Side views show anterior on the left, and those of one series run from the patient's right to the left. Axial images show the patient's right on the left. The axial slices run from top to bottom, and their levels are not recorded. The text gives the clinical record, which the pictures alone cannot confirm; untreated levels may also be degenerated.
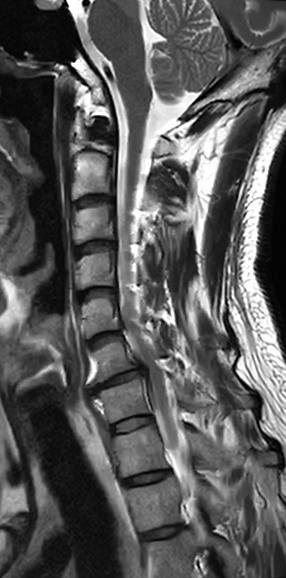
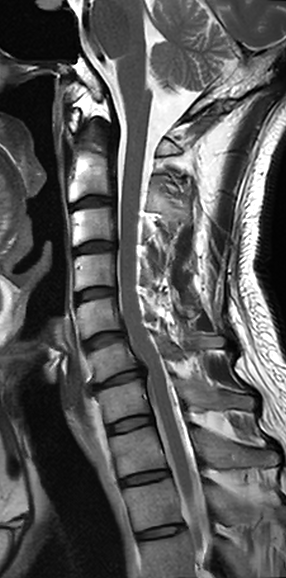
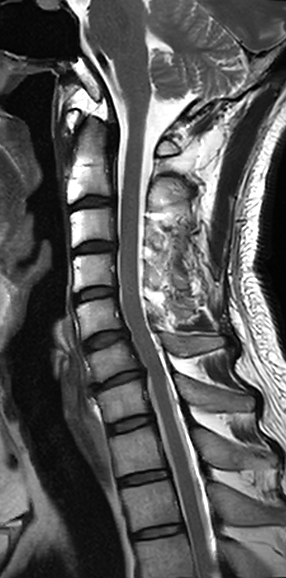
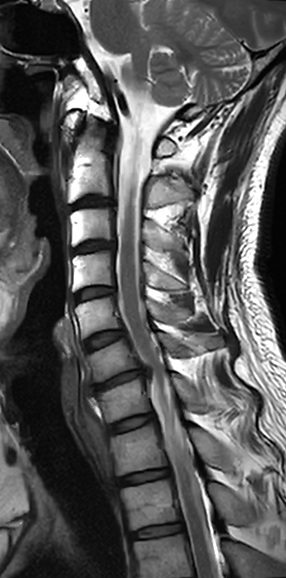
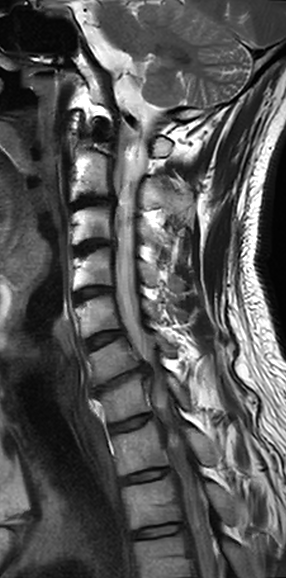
Images 1 to 5: sagittal T2 MRI.
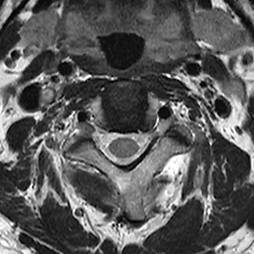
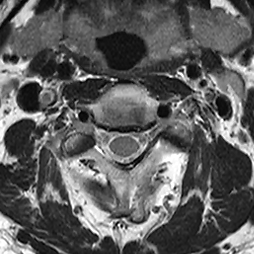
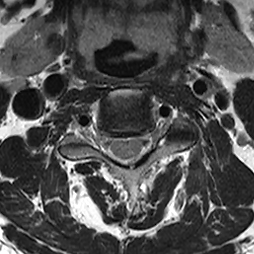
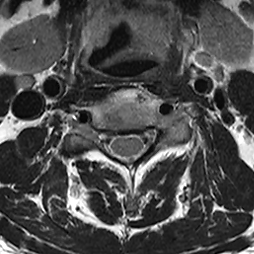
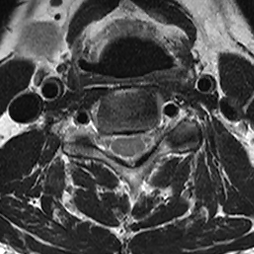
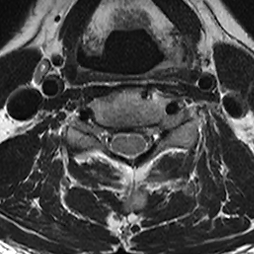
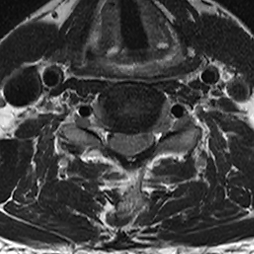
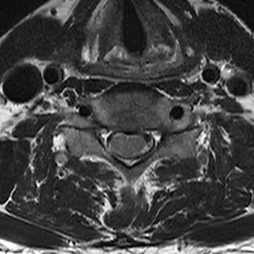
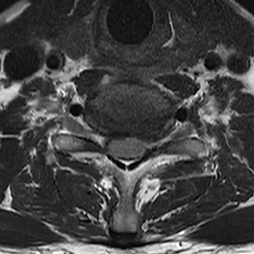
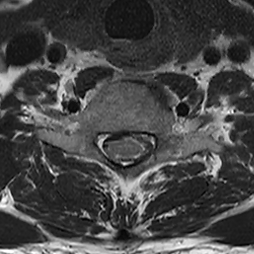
Images 6 to 15: transverse T2 MRI.
The clinical diagnosis was symptomatic cervical spondylosis. The levels chosen for surgery are C5-6 and C6-7. Surgery was anterior cervical discectomy and fusion at C5-6 and C6-7.